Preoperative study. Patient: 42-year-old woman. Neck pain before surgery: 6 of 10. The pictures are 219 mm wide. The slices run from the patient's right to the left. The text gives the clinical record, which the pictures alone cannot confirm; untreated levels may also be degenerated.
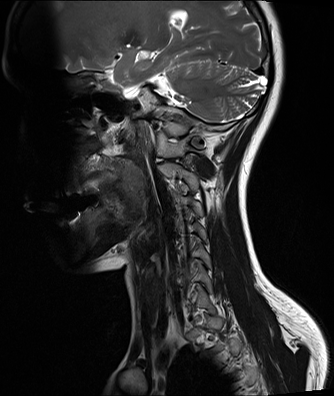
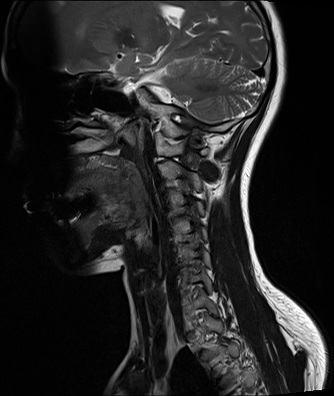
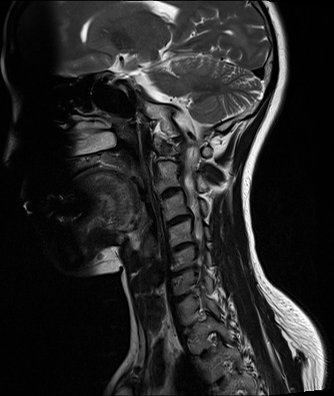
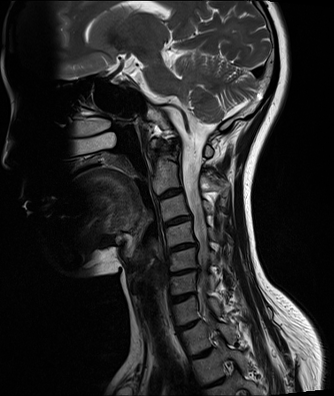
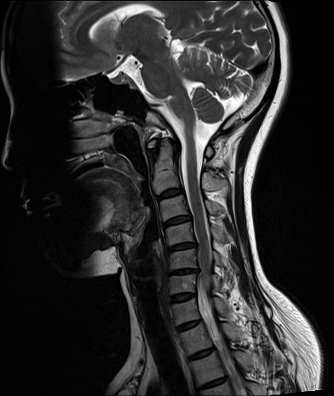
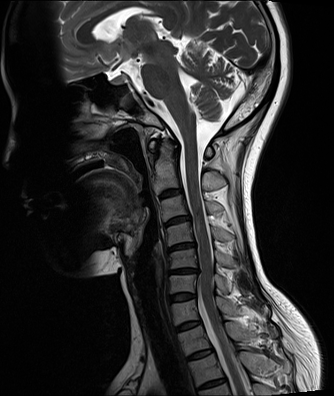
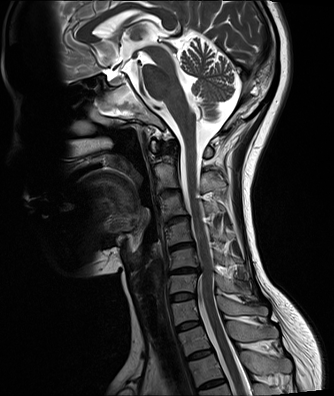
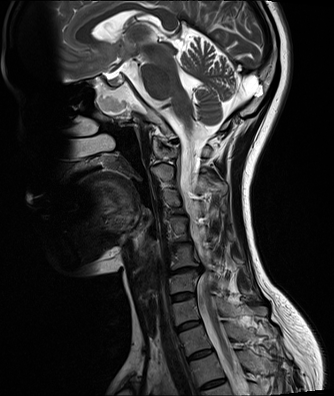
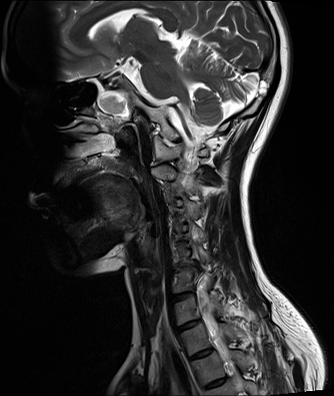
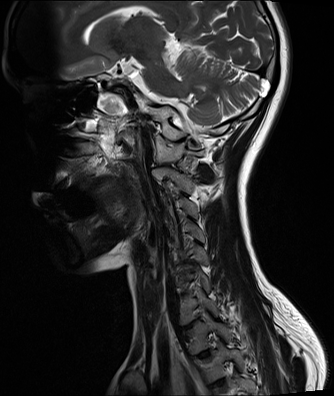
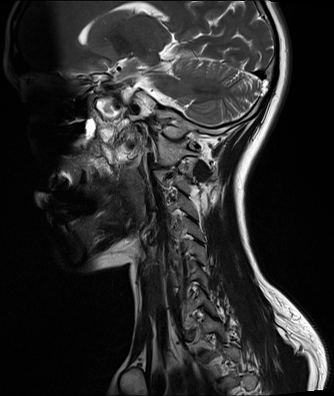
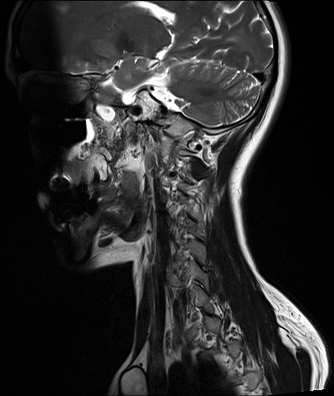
Study: This is a sagittal T2 MRI of the neck.
Diagnosis: symptomatic cervical spondylosis. Surgery treated C5-6.